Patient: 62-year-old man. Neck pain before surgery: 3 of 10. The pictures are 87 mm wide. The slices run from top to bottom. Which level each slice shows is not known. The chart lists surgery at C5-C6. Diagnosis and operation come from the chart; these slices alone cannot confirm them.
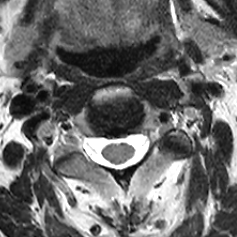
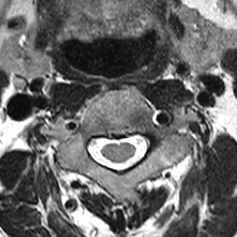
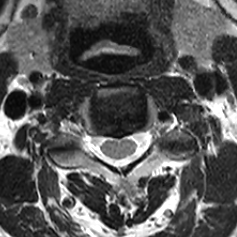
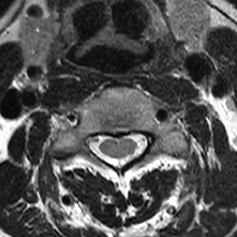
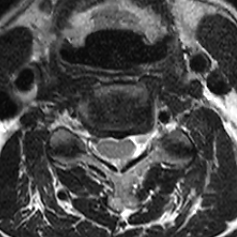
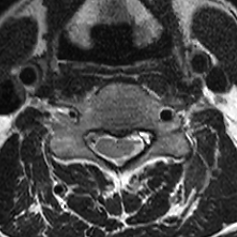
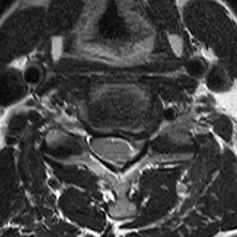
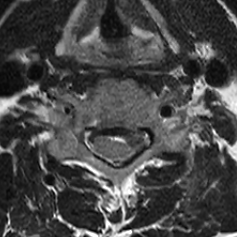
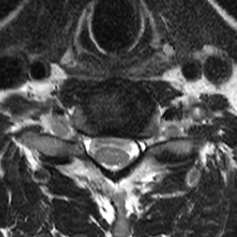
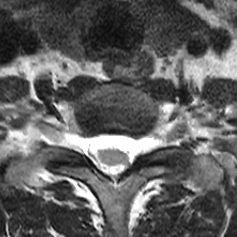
Cervical spine, axial T2-weighted MRI. Diagnosis: symptomatic cervical spondylosis. The patient went on to anterior cervical discectomy and fusion.